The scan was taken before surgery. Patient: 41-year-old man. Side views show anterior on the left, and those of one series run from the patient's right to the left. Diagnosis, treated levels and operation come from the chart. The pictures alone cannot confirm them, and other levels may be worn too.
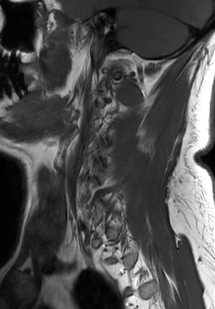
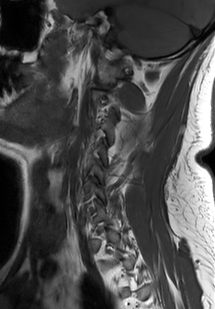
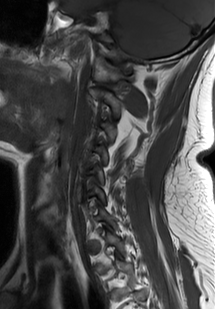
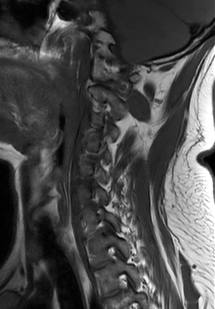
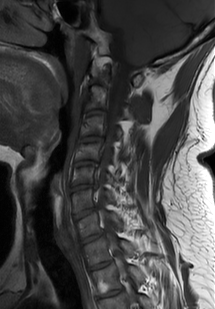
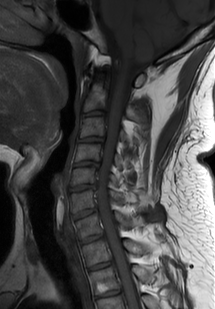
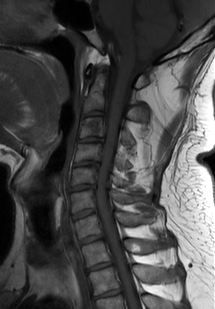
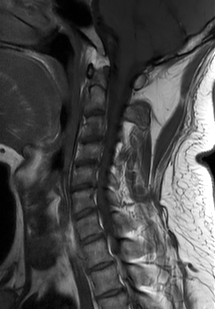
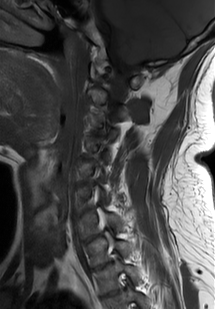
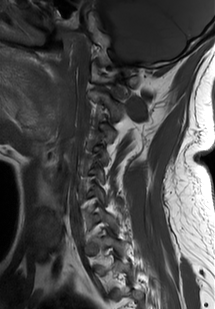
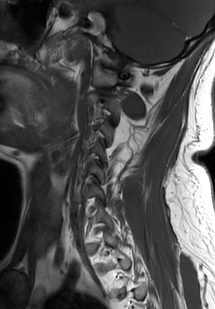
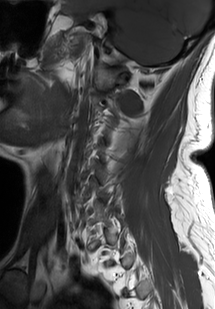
Images 1 to 12: T1-weighted MRI in the sagittal plane.
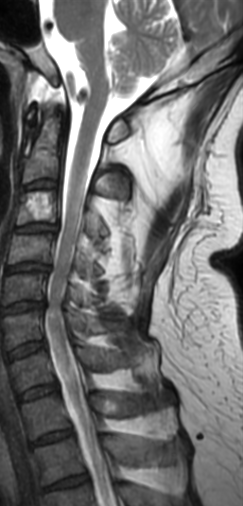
Image 13: sagittal T2 MRI.
The clinical diagnosis was cervical spondylosis. Surgery treated C5-6. Treatment: anterior discectomy and fusion, C5-6.